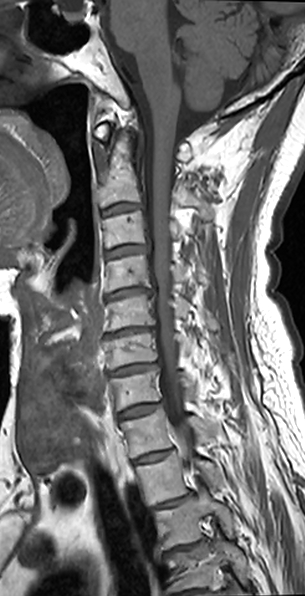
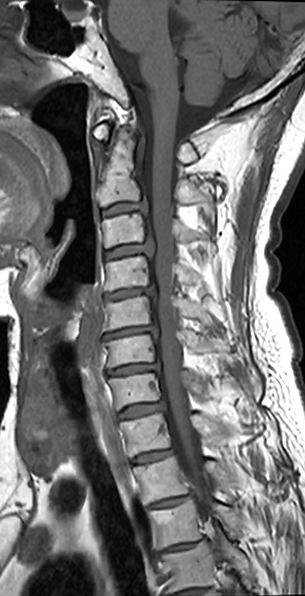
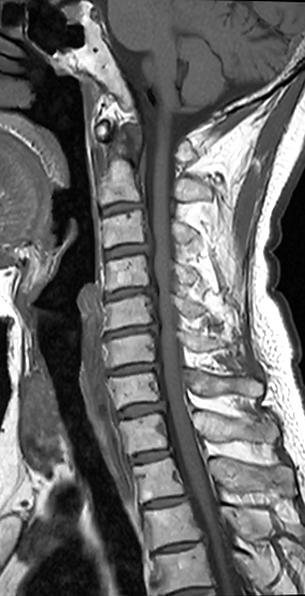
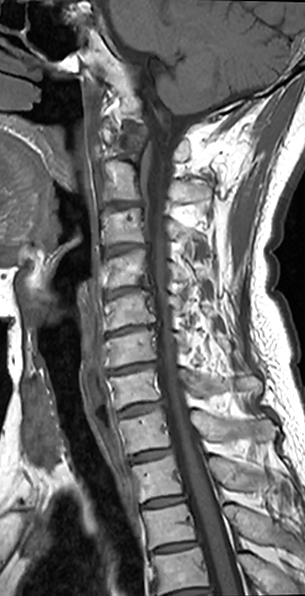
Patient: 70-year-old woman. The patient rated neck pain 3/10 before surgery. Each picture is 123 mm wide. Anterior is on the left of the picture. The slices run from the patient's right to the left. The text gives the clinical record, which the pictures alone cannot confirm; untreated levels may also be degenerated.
- T1-weighted MRI in the sagittal plane of the cervical spine.
- The patient has cervical spondylosis.
- Two disc levels were treated: C4-C5 and C5-C6.